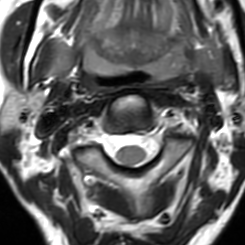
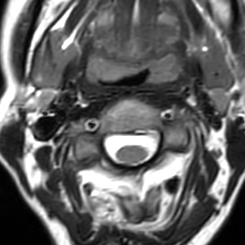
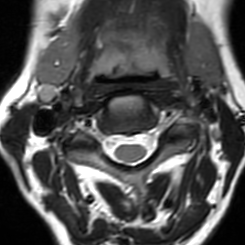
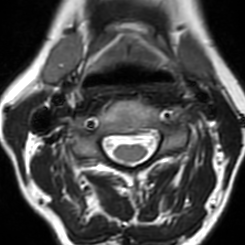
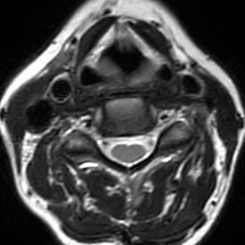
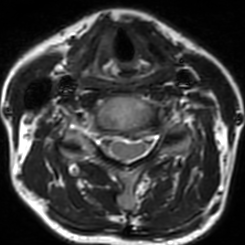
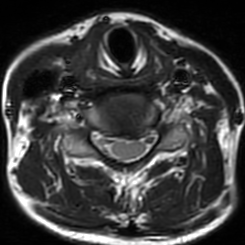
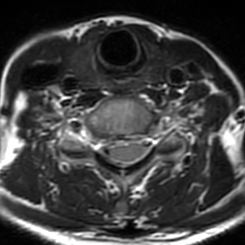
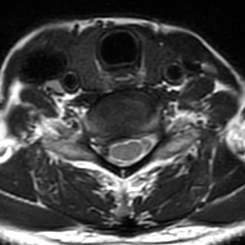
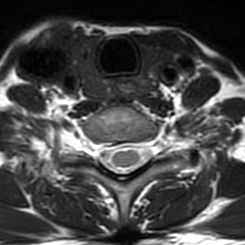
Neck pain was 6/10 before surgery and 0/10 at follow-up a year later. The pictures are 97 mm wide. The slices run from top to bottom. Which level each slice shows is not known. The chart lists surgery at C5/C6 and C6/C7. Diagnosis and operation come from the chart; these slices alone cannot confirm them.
Study: This is an axial T2-weighted MRI of the neck.
The patient has cervical spondylosis. Surgery was anterior cervical discectomy and fusion (ACDF).